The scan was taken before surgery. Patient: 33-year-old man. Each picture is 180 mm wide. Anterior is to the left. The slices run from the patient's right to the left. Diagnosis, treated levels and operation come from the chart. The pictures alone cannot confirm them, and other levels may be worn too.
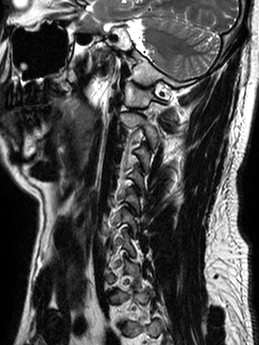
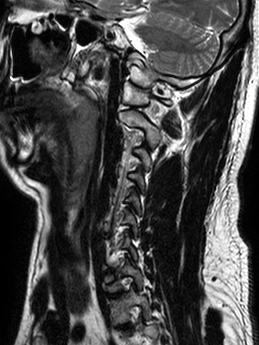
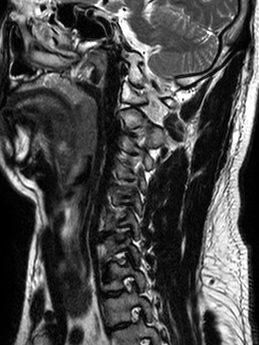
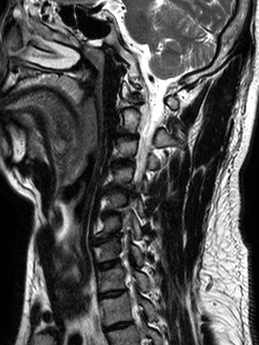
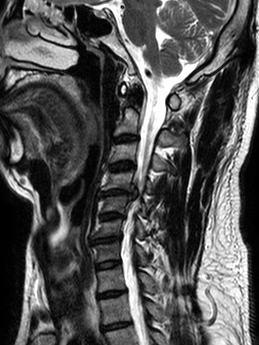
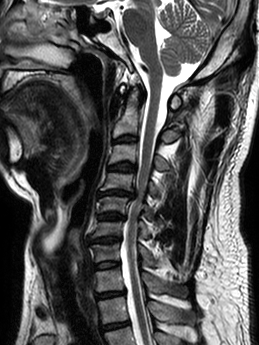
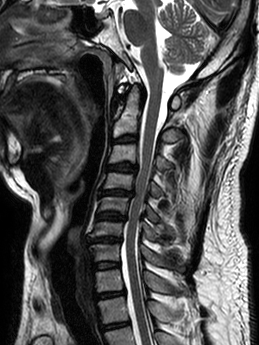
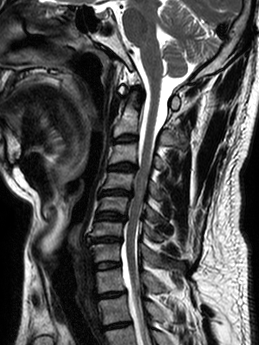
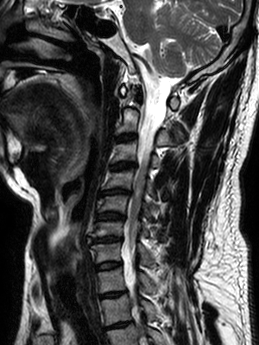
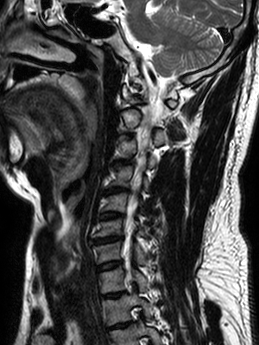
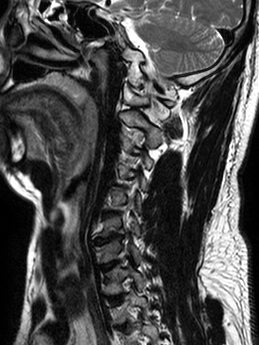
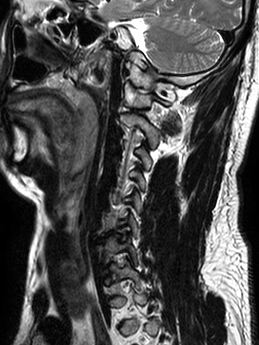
- Cervical spine, sagittal T2 MRI.
- The clinical diagnosis was spondylosis of the cervical spine.
- Surgery treated C3-4, C4-5 and C5-6.
- Surgery was hybrid anterior surgery combining discectomy and corpectomy with fusion at C3-4, C4-5 and C5-6.